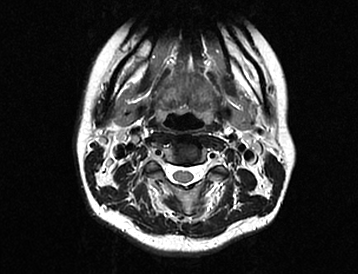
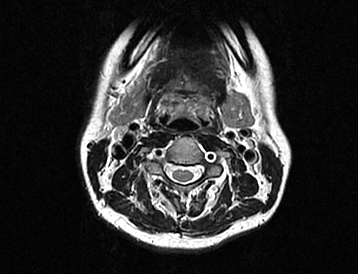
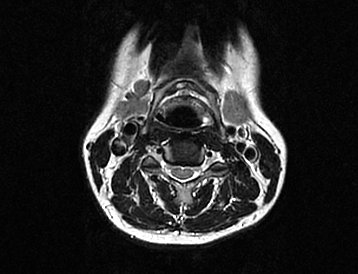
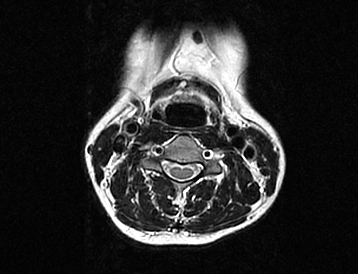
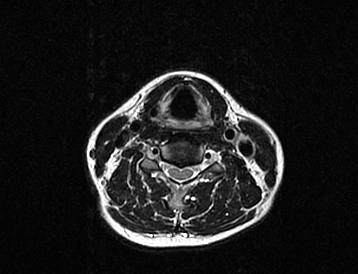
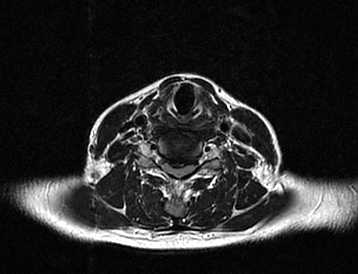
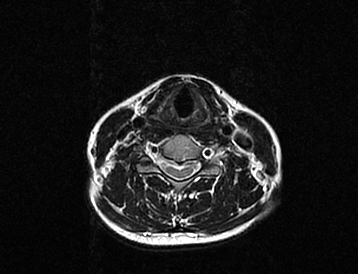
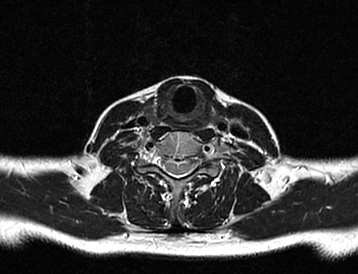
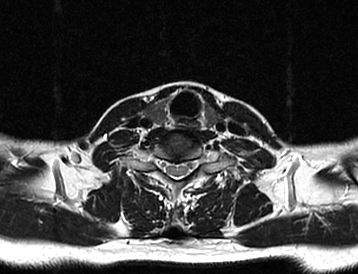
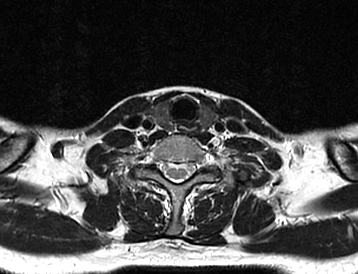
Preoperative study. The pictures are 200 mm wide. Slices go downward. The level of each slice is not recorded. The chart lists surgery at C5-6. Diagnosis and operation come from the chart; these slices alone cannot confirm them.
Study: Cervical spine, axial T2-weighted MRI.
Diagnosis: cervical spondylotic myeloradiculopathy.